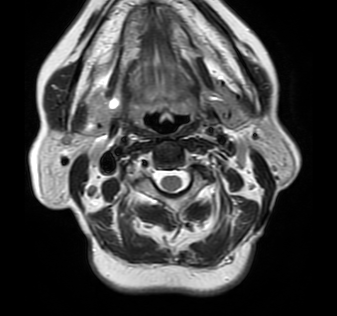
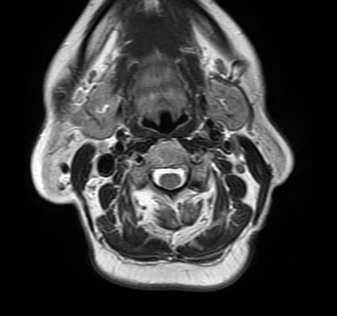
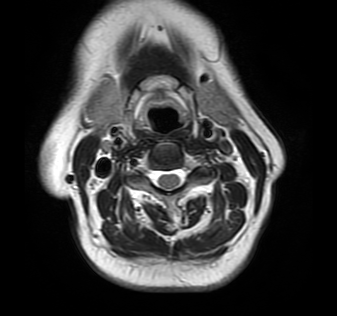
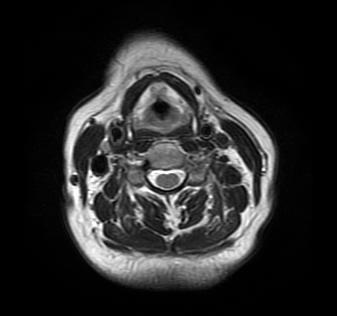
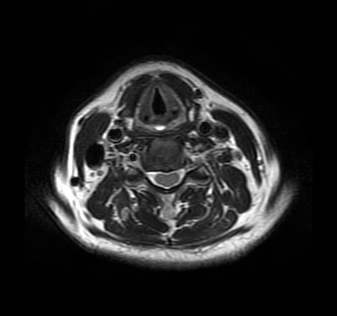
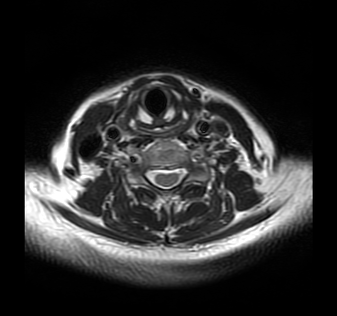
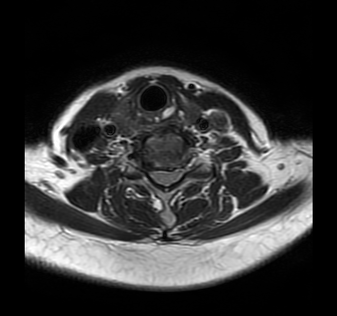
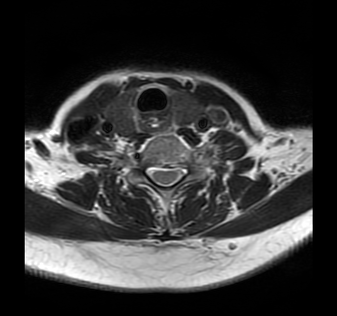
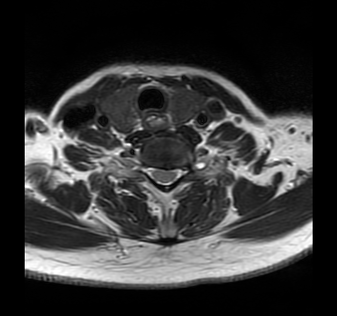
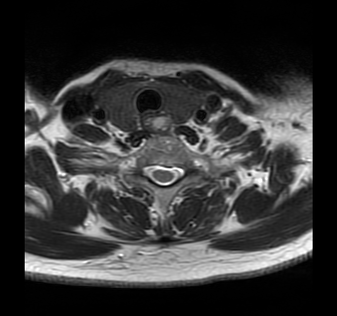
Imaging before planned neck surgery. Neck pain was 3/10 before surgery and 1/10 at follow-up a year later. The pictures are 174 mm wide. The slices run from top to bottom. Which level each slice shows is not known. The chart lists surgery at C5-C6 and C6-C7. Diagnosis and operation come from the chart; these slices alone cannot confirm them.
This is a T2-weighted MRI in the axial plane of the neck. Clinical diagnosis: spondylosis of the cervical spine. Treatment: anterior discectomy and fusion.